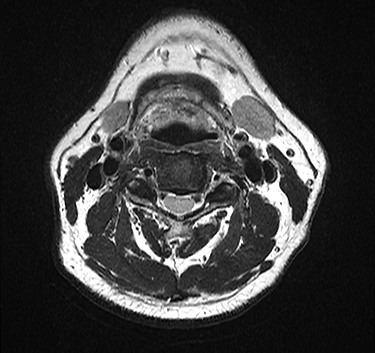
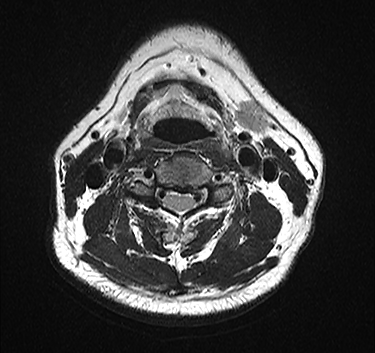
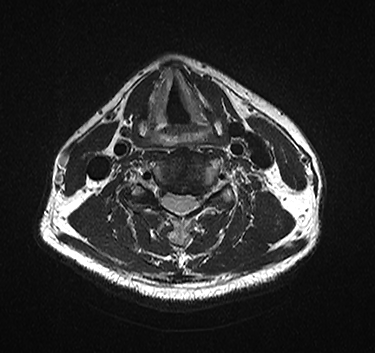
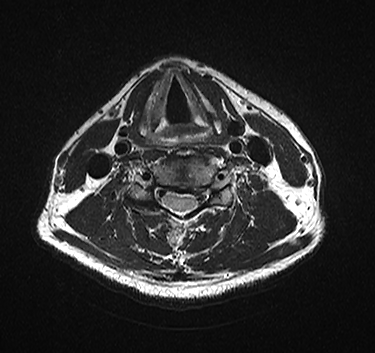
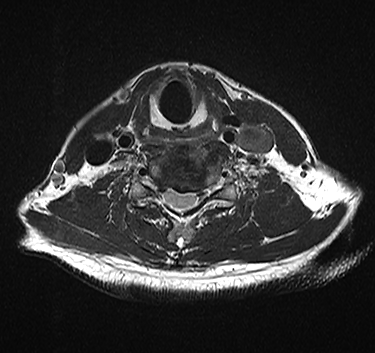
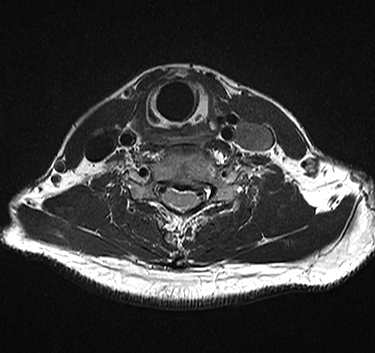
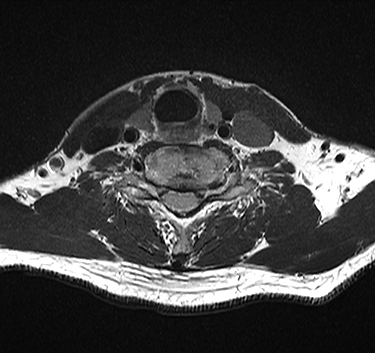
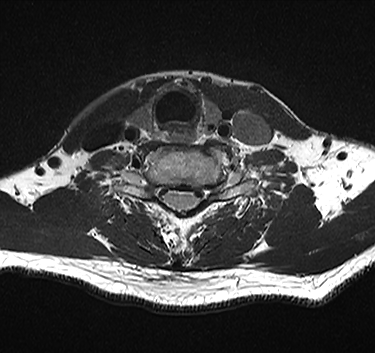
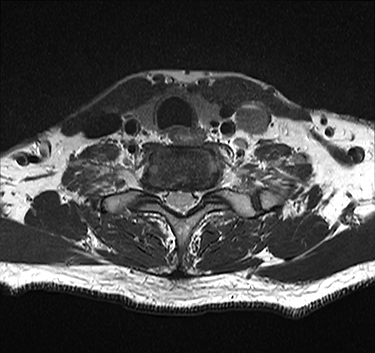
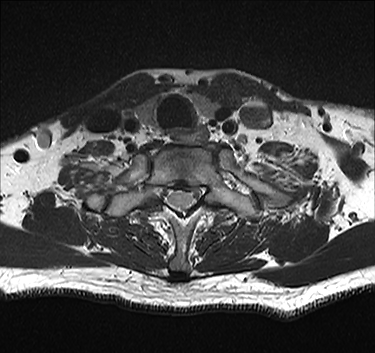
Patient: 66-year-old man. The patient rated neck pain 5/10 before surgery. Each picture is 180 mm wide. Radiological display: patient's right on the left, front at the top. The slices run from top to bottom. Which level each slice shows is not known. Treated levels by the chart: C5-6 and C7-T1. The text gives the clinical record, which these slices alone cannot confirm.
- T2-weighted MRI in the axial plane of the cervical spine.
- The clinical diagnosis was spondylosis of the cervical spine.
- Treatment: anterior cervical discectomy and fusion (ACDF).